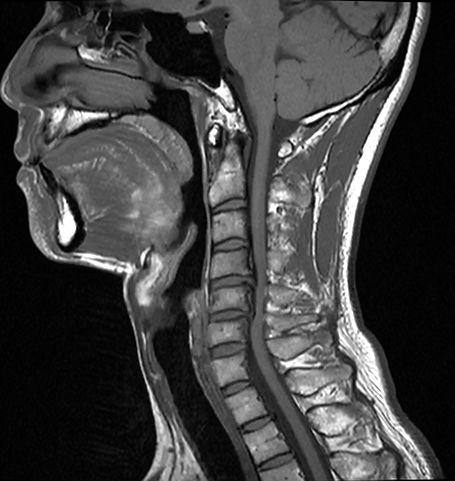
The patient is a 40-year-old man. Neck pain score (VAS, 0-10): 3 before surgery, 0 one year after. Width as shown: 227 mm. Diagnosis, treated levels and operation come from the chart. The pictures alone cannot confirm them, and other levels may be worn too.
- Cervical spine, sagittal T1-weighted MRI.
- Diagnosis: mixed cervical spondylotic myelopathy and radiculopathy.
- Two disc levels were treated: C4-5 and C5-6.